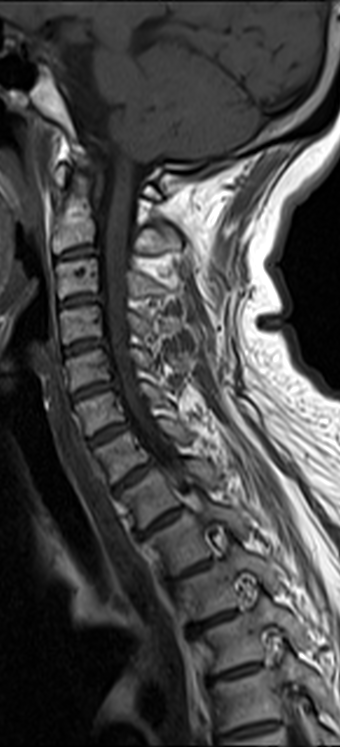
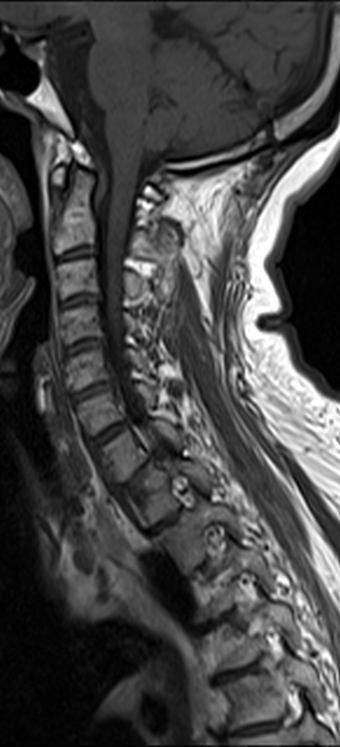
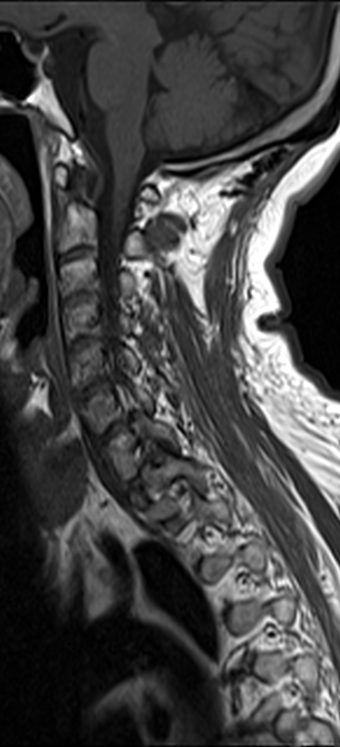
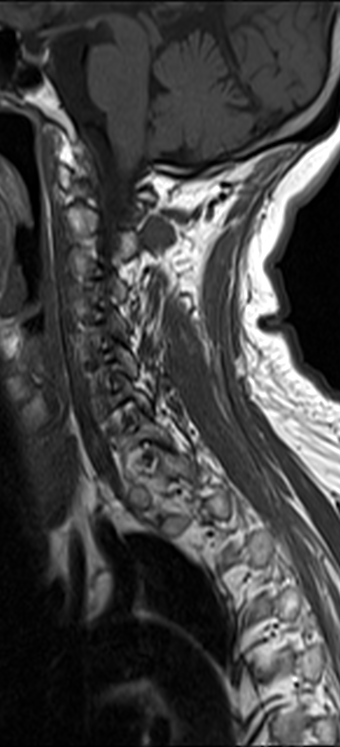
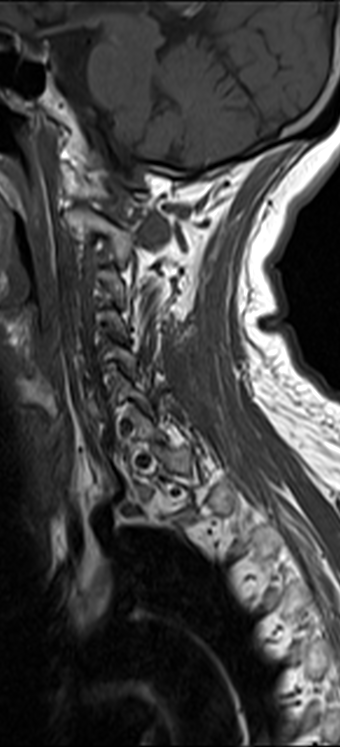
Images 1 to 5: T1-weighted MRI in the sagittal plane.
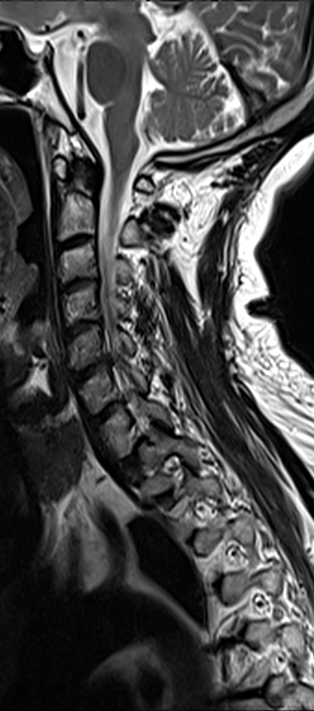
Image 6: sagittal T2-weighted MRI.
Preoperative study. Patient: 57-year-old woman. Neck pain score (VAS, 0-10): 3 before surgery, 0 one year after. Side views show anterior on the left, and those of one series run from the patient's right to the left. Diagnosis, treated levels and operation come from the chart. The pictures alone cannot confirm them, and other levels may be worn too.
- The patient has cervical spondylosis.
- The levels chosen for surgery are C3-4, C4-5, C5-6 and C6-7.
- Surgery was anterior discectomy and fusion at C3-4, C4-5, C5-6 and C6-7.